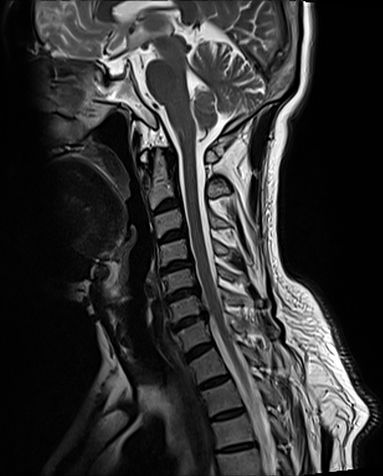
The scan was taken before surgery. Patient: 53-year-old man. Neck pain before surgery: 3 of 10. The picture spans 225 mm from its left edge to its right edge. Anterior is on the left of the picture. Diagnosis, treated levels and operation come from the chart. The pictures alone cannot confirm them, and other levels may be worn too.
Sagittal T2-weighted MRI of the cervical spine. The patient has cervical spondylosis. The treated levels are C5-C6 and C6-C7. The patient went on to anterior discectomy and fusion at C5-C6 and C6-C7.